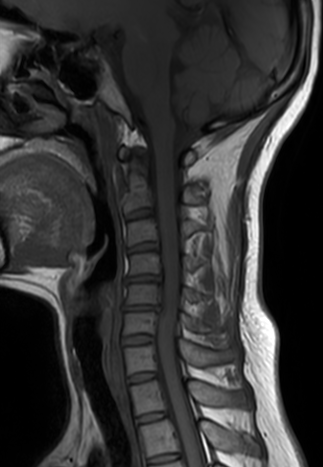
Image 1: sagittal T1-weighted MRI.
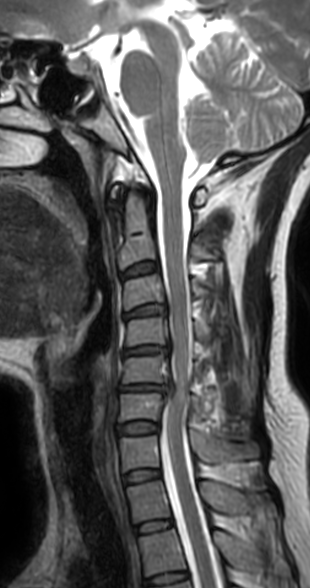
Image 2: sagittal T2-weighted MRI.
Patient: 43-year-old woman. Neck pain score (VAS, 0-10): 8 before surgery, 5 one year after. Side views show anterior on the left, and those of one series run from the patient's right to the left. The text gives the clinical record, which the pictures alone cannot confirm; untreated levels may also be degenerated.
{"study": "cervical spine", "clinical_diagnosis": "mixed cervical spondylotic myelopathy and radiculopathy", "levels": ["C4-5", "C5-6"], "operation": "ACDF"}